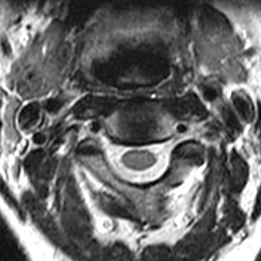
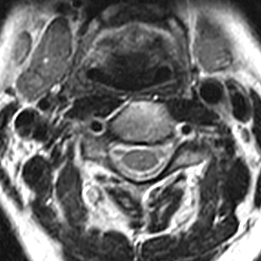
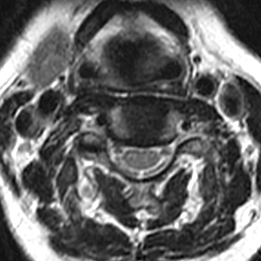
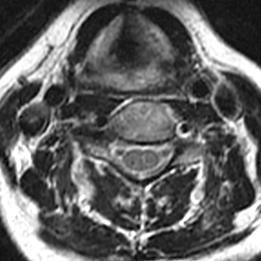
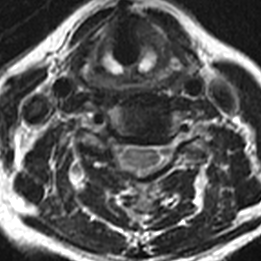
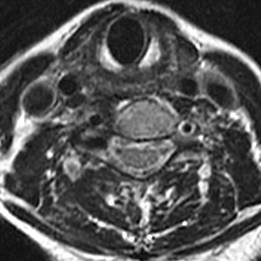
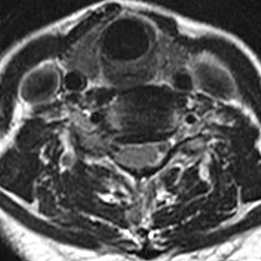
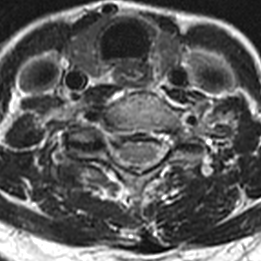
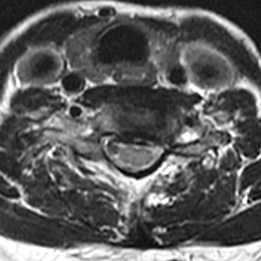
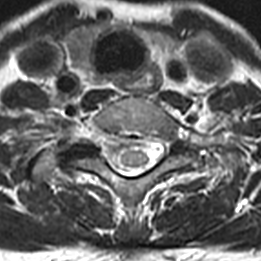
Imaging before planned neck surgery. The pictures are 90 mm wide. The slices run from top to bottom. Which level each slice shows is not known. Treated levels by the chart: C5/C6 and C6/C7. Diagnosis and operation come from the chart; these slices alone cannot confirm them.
Study: This is a transverse T2 MRI of the neck.
Diagnosis: symptomatic cervical spondylosis. Surgery was anterior discectomy and fusion.